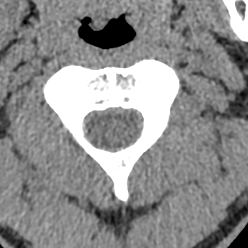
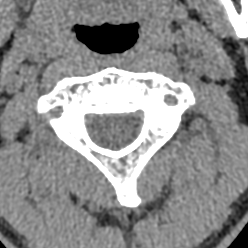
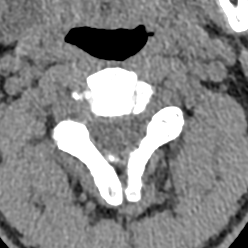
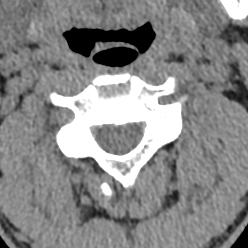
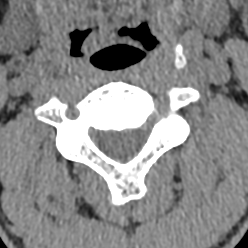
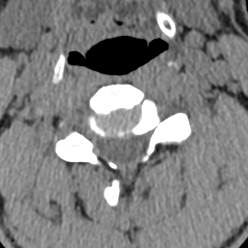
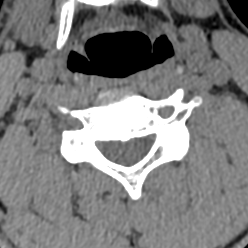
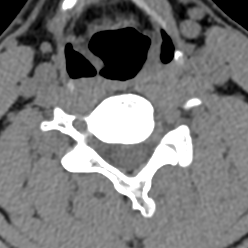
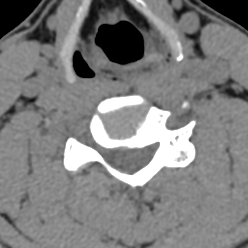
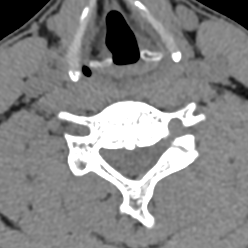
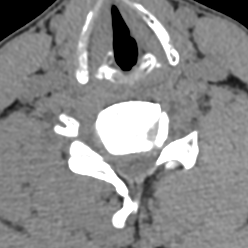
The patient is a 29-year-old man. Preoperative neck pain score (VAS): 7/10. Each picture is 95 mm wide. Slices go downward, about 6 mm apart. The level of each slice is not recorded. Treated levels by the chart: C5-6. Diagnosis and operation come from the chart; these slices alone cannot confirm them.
- Axial CT of the cervical spine.
- The clinical diagnosis was cervical spondylotic myeloradiculopathy.
- Surgery was ACDF.